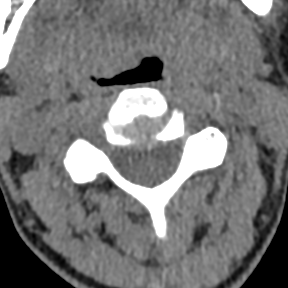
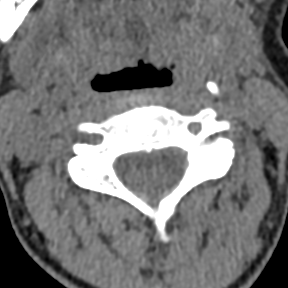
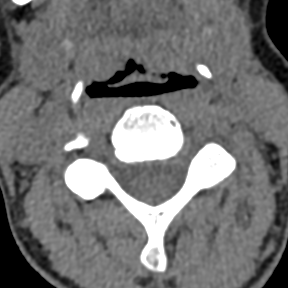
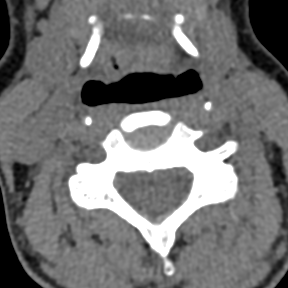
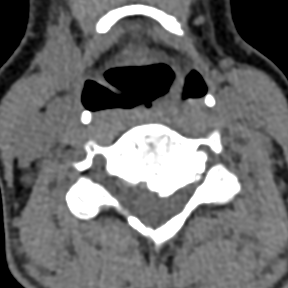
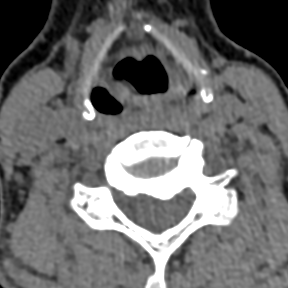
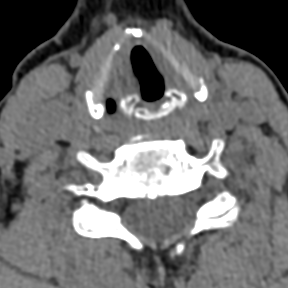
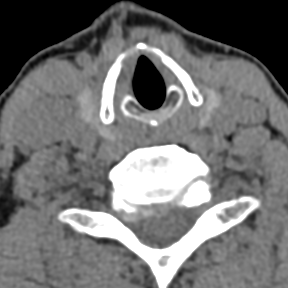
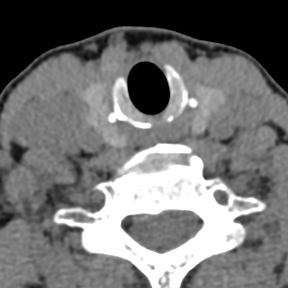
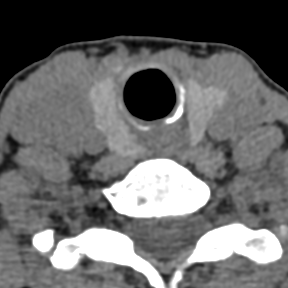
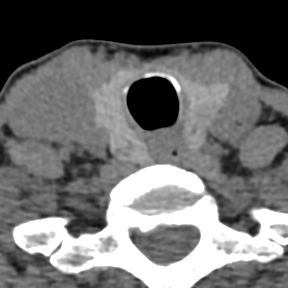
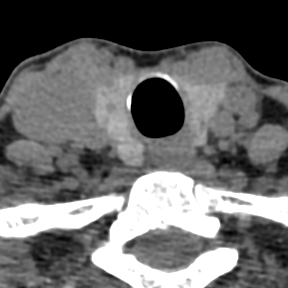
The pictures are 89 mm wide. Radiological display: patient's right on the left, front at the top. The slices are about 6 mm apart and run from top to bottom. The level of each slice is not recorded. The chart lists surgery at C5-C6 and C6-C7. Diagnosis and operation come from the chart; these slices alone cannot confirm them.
Cervical spine, axial CT. Clinical diagnosis: cervical spondylosis. Treatment: ACDF.